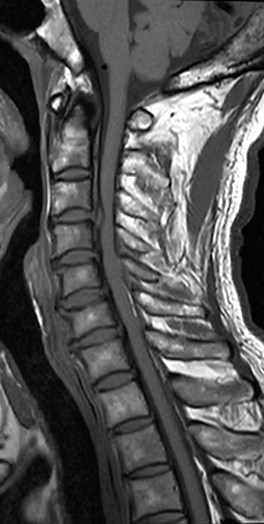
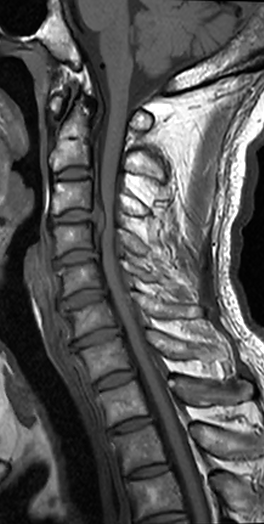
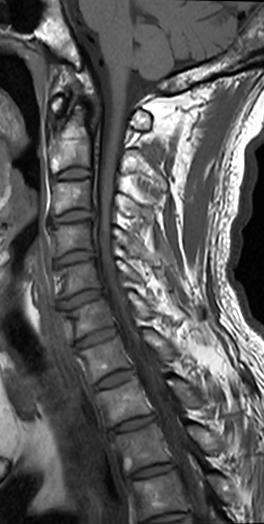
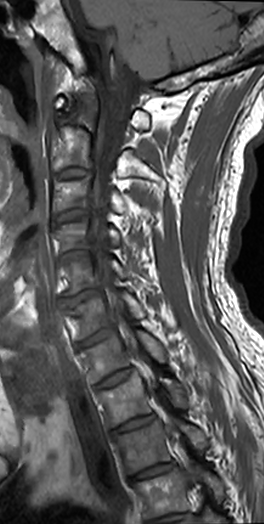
Images 1 to 4: T1-weighted MRI in the sagittal plane.
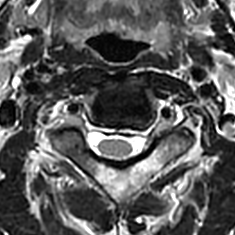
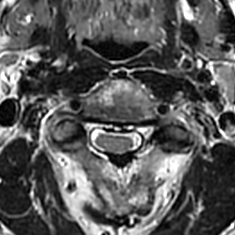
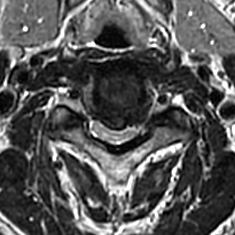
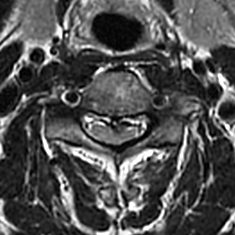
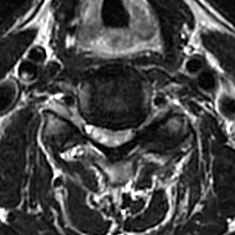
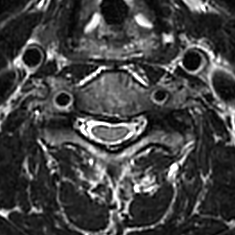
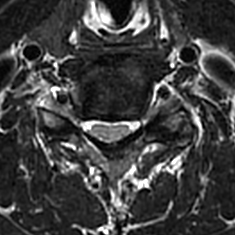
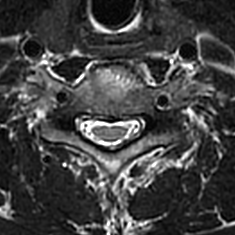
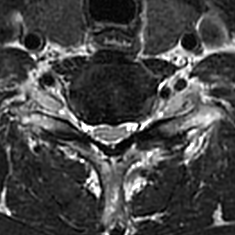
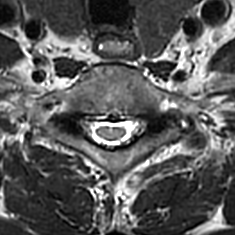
Images 5 to 14: axial T2-weighted MRI.
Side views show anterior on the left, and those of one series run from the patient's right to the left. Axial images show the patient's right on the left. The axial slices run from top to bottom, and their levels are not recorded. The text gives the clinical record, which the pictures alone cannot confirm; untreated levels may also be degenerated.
{"study": "cervical spine", "clinical_diagnosis": "cervical spondylosis", "levels": ["C3-4", "C4-5"], "operation": "anterior cervical discectomy and fusion (ACDF)"}